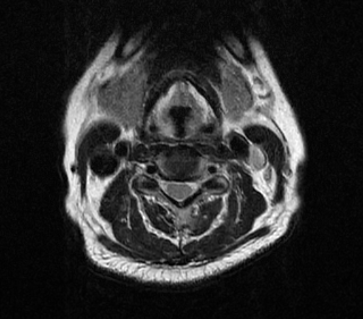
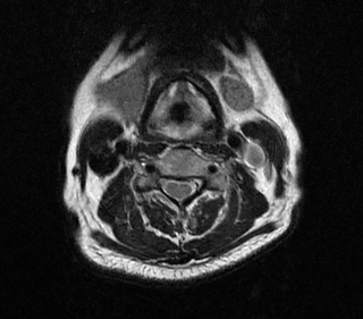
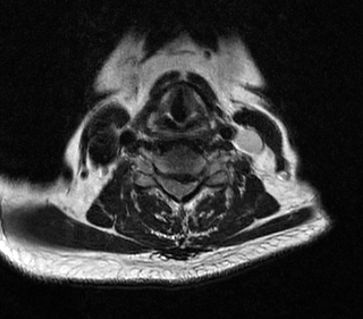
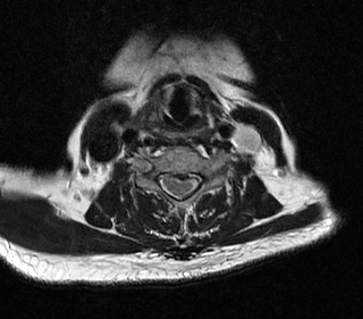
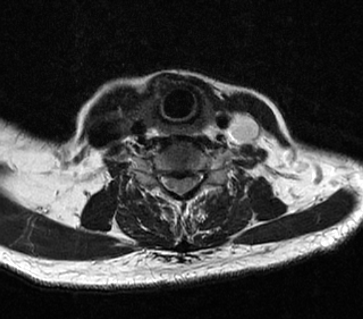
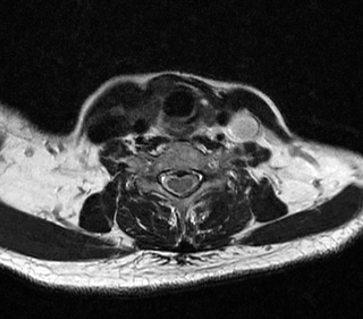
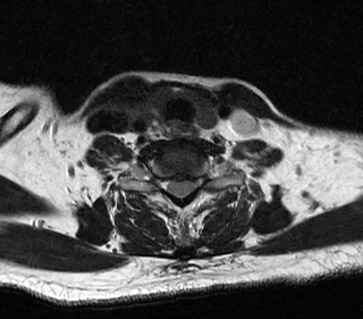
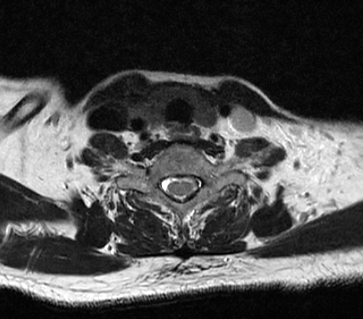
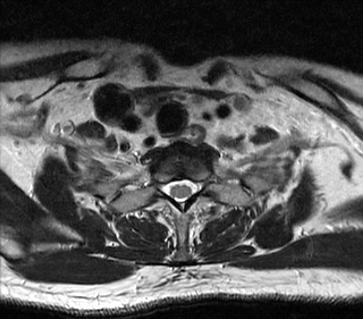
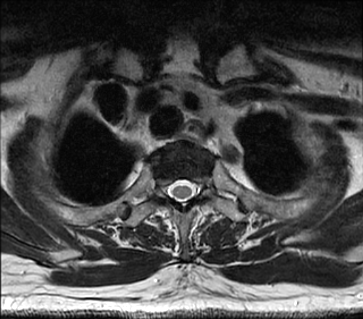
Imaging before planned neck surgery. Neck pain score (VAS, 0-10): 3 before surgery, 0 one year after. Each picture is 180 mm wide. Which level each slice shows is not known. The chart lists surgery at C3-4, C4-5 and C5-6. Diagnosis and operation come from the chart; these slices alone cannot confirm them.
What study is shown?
This is a transverse T2 MRI of the neck.
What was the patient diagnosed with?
Spondylosis of the cervical spine.
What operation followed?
Treatment: anterior cervical discectomy and fusion (ACDF).